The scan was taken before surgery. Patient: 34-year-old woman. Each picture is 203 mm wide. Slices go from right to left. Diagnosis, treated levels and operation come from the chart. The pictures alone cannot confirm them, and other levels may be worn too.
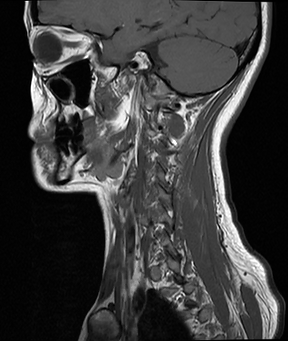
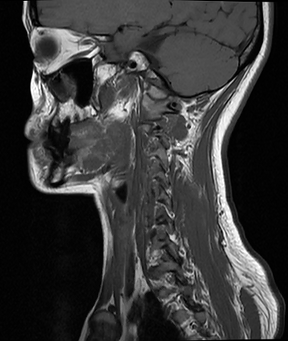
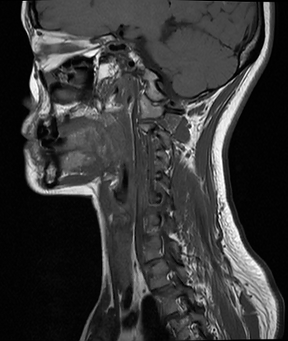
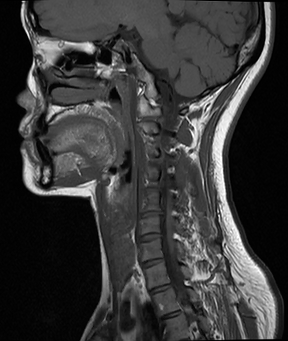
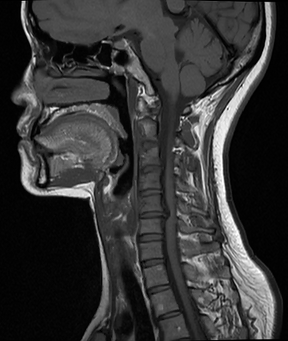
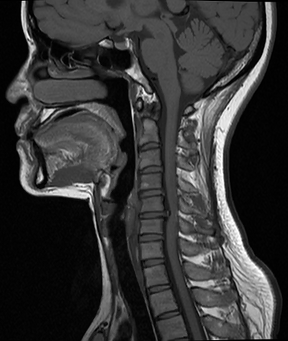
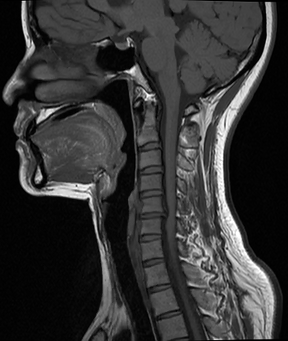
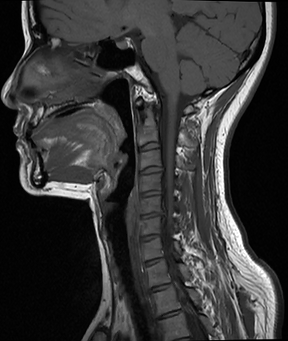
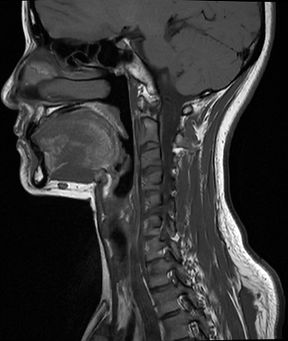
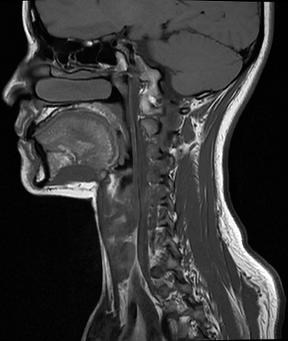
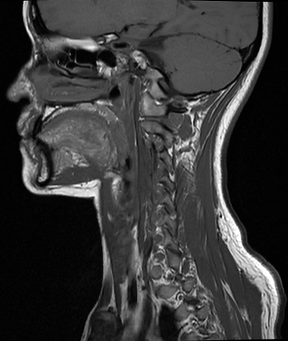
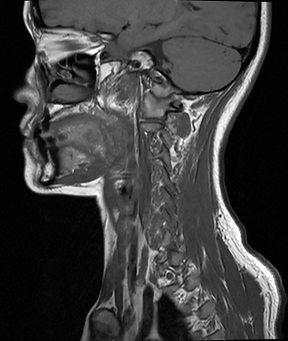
Sagittal T1-weighted MRI of the cervical spine. Clinical diagnosis: cervical spondylotic myeloradiculopathy. The treated level is C5-6. Treatment: anterior discectomy and fusion, C5-6.